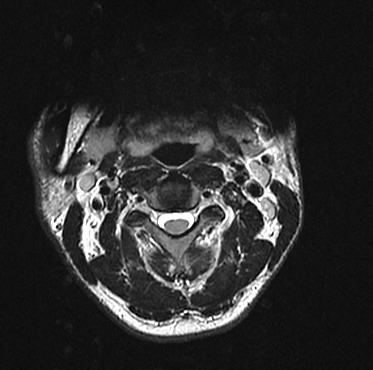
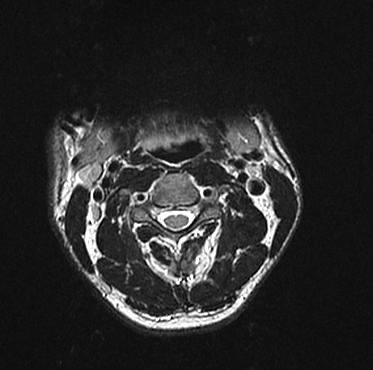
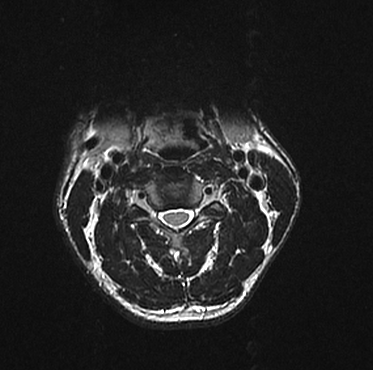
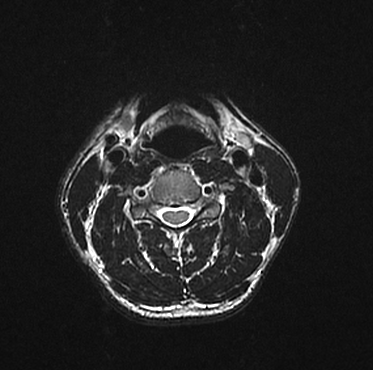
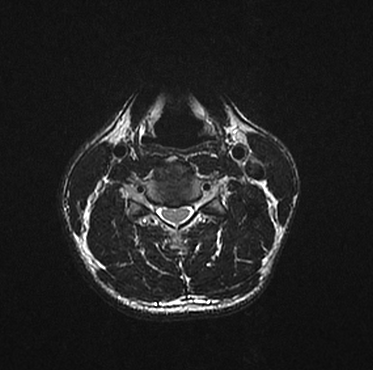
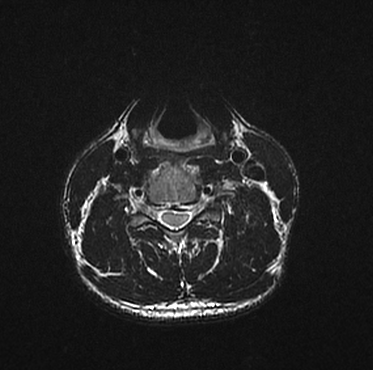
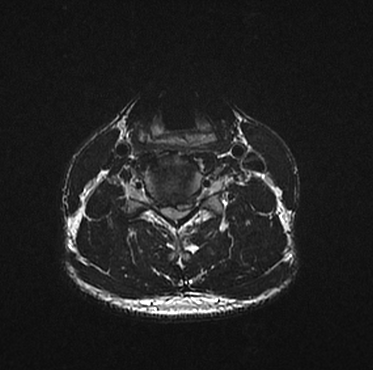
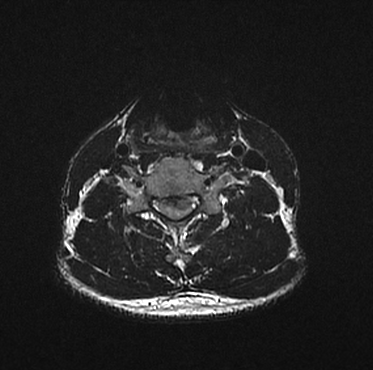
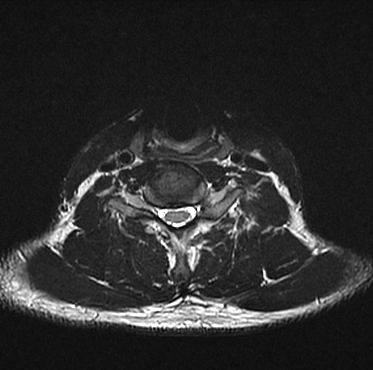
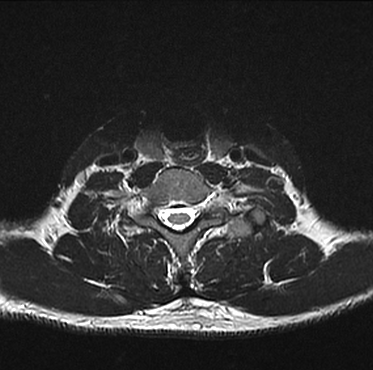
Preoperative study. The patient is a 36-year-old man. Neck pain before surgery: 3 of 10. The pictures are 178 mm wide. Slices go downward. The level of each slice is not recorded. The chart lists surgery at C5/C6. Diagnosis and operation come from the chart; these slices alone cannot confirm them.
Transverse T2 MRI of the cervical spine. Clinical diagnosis: cervical spondylosis. Treatment: anterior cervical discectomy and fusion (ACDF).